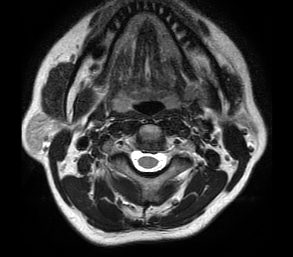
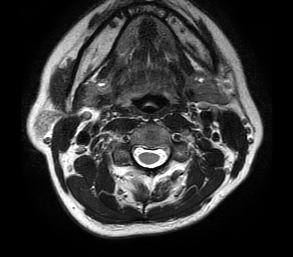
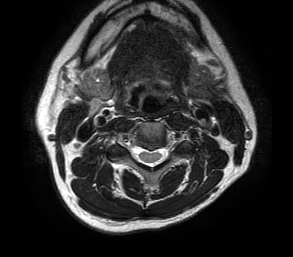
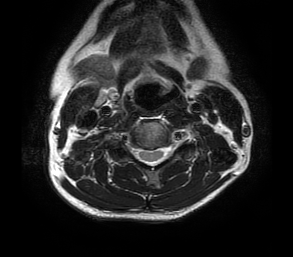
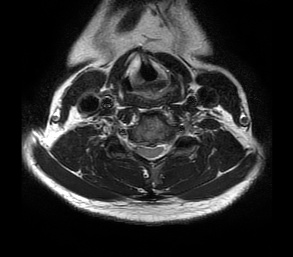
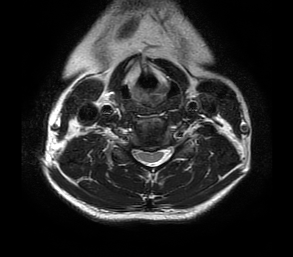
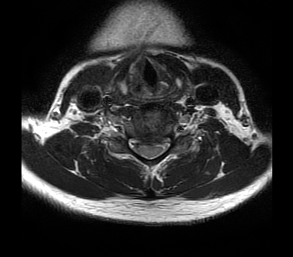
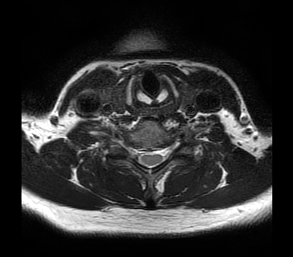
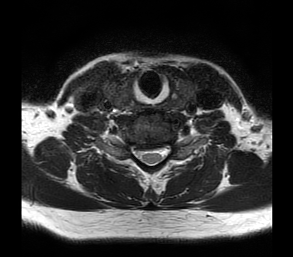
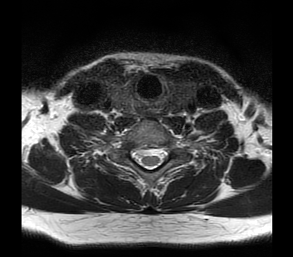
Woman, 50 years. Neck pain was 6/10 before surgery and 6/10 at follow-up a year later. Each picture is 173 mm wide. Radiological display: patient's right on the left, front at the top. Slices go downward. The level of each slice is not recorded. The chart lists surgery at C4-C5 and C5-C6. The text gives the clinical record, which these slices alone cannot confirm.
Study: This is a T2-weighted MRI in the axial plane of the neck.
The clinical diagnosis was cervical spondylosis. Treatment: anterior cervical corpectomy and fusion (ACCF).